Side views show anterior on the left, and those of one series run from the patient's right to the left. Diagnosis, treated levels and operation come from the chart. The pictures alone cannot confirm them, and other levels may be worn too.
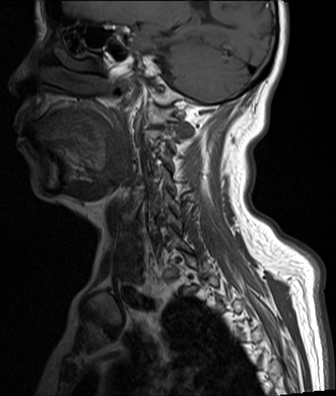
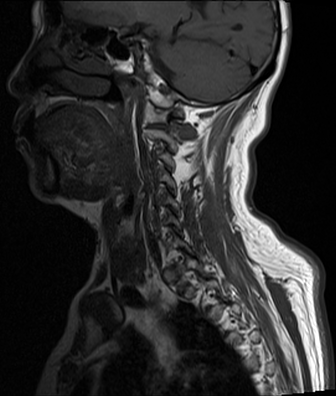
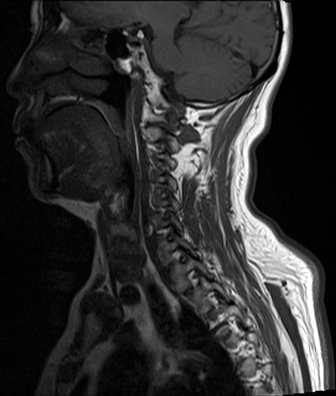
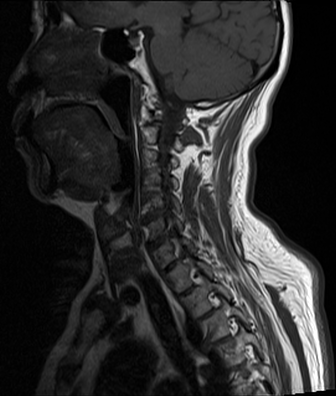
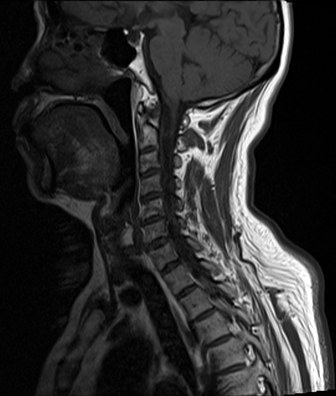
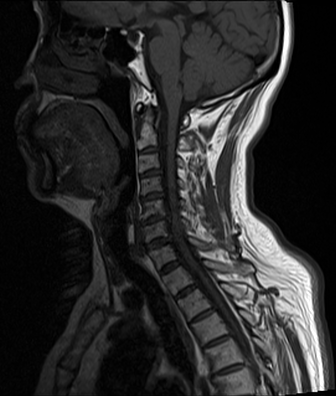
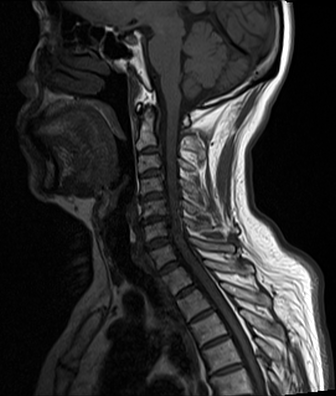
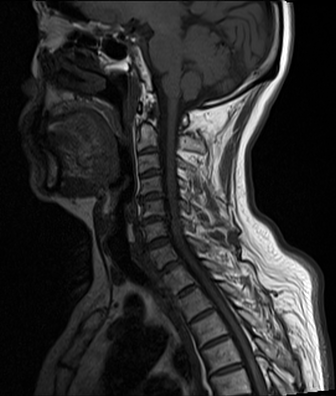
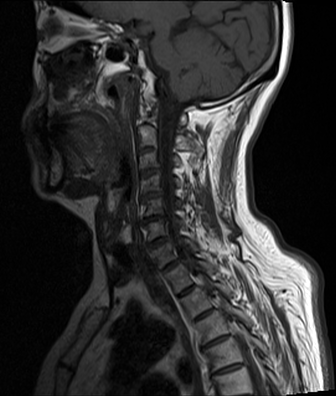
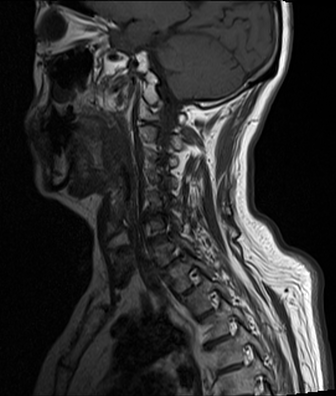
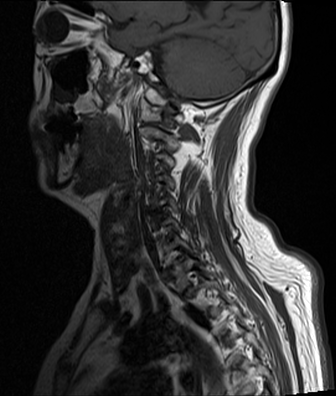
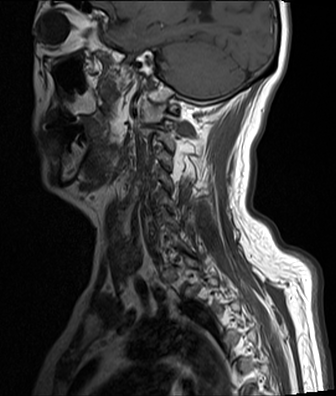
Images 1 to 12: T1-weighted MRI in the sagittal plane.
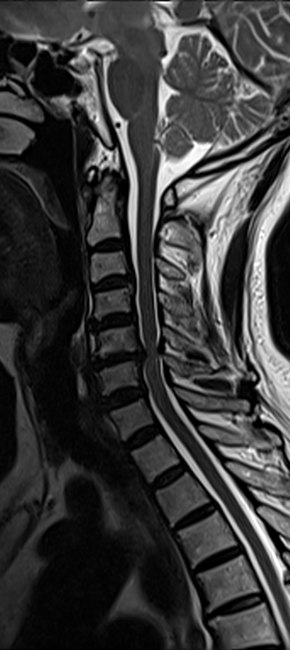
Image 13: T2-weighted MRI in the sagittal plane.
- The patient has cervical spondylosis.
- One disc level was treated: C5/C6.
- The patient went on to anterior cervical discectomy and fusion (ACDF) at C5/C6.